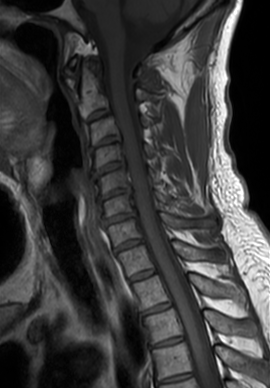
Image 1: sagittal T1 MRI.
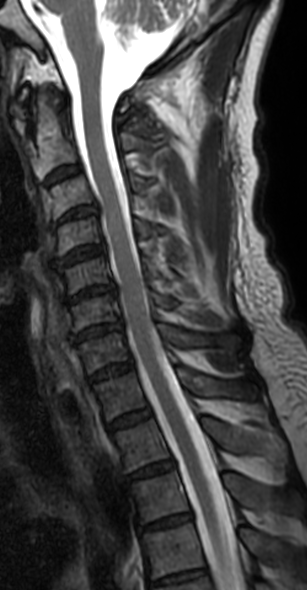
Image 2: sagittal T2 MRI.
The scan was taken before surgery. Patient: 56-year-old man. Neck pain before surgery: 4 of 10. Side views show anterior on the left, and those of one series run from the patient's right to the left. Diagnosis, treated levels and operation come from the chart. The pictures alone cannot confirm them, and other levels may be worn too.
Clinical diagnosis: symptomatic cervical spondylosis. The treated levels are C5/C6 and C6/C7. Treatment: anterior cervical discectomy and fusion (ACDF), C5/C6 and C6/C7.